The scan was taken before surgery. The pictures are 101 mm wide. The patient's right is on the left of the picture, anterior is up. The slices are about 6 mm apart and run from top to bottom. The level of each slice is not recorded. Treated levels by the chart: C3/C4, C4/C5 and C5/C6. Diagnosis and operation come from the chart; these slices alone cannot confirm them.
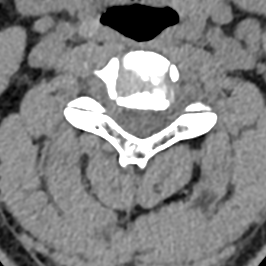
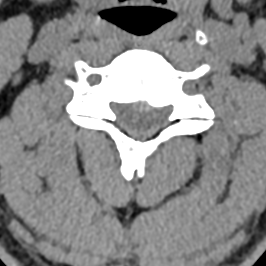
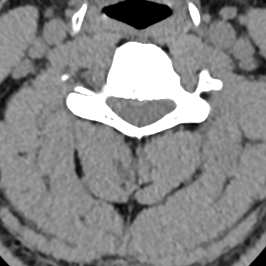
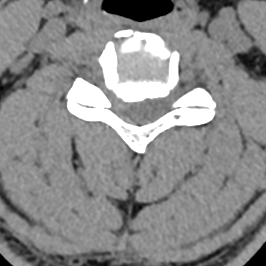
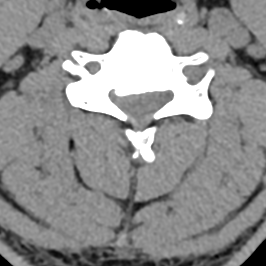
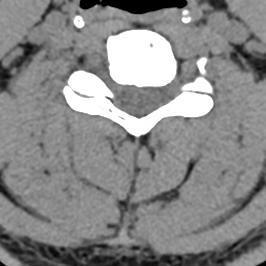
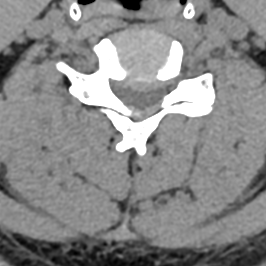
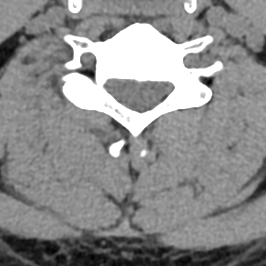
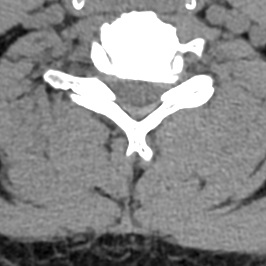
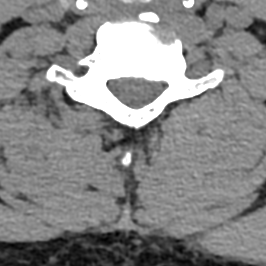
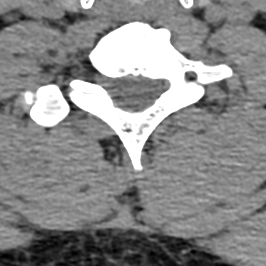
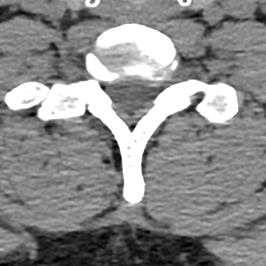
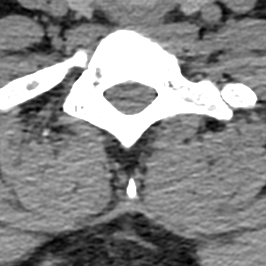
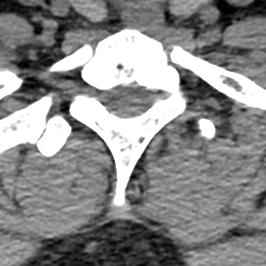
This is an axial CT in a soft-tissue window of the neck. The patient has spondylosis of the cervical spine. Surgery was combined ACDF and ACCF.